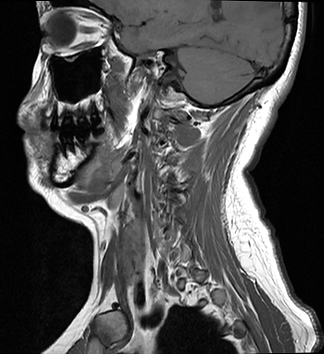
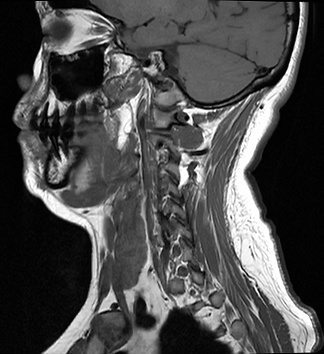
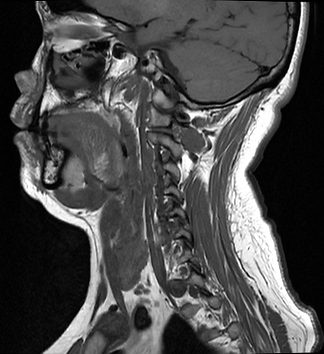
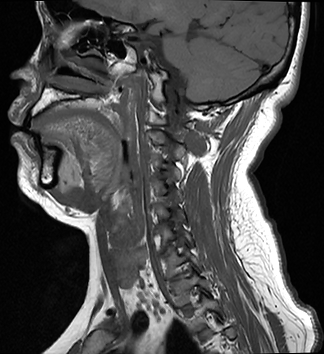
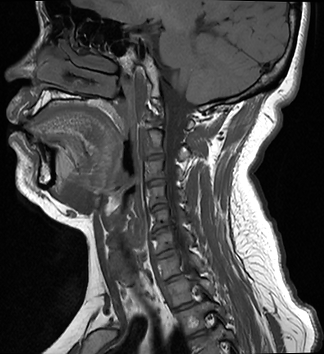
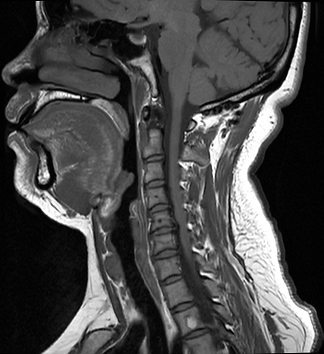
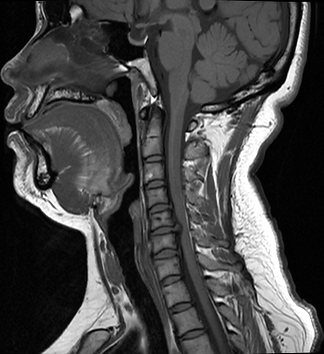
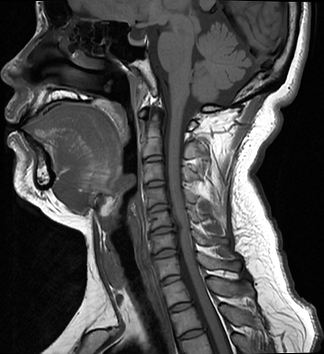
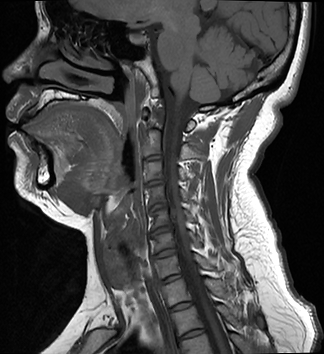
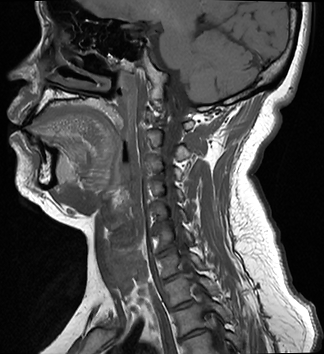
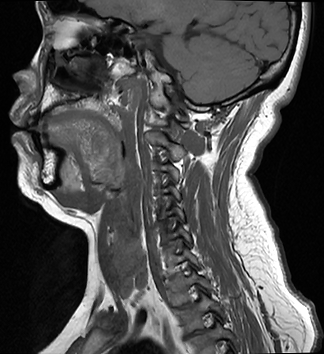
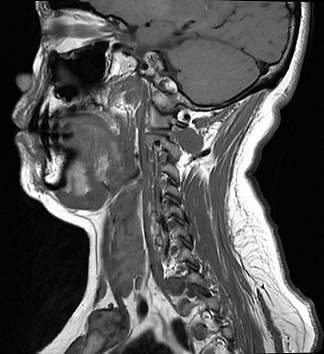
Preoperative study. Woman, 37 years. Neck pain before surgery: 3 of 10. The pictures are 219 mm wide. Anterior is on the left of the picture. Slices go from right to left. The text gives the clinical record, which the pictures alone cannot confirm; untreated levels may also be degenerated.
Study: Sagittal T1 MRI of the cervical spine.
The clinical diagnosis was symptomatic cervical spondylosis. The treated level is C5-6. Surgery was anterior cervical discectomy and fusion at C5-6.